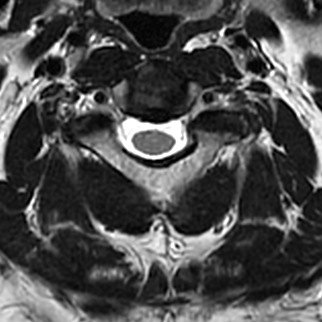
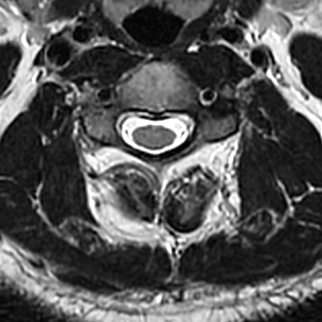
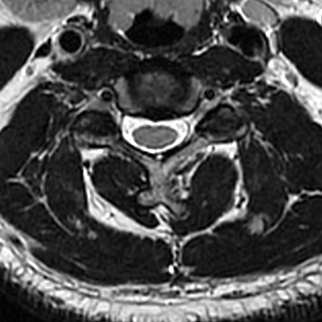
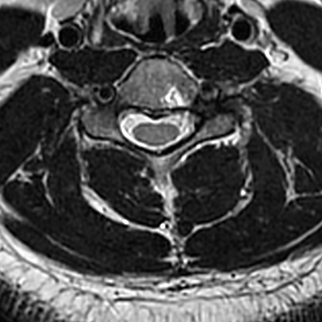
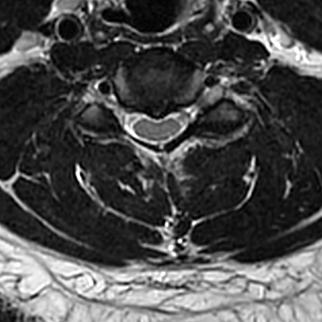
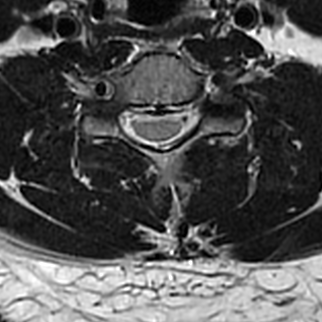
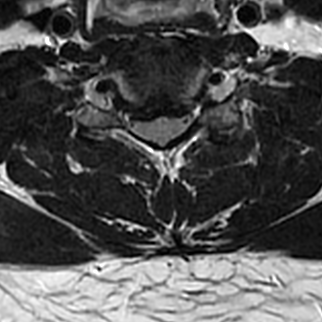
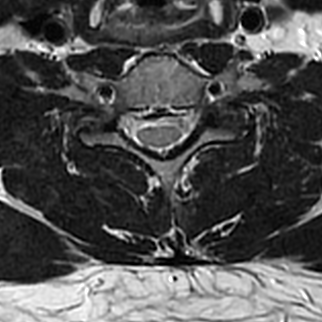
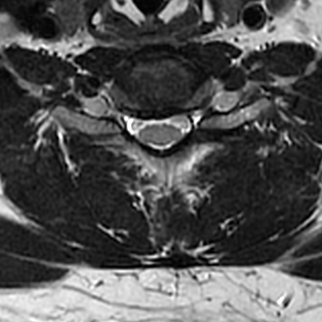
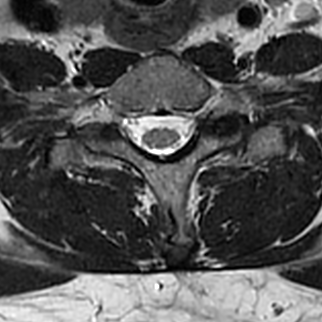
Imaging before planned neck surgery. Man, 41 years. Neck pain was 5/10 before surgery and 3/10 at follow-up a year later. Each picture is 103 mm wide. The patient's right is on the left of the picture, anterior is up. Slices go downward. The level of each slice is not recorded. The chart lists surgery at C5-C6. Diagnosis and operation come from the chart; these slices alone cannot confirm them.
Study: Cervical spine, T2-weighted MRI in the axial plane.
The patient has symptomatic cervical spondylosis.